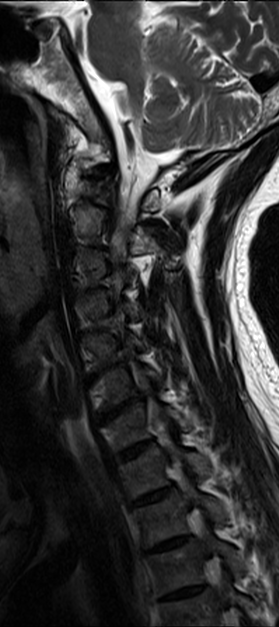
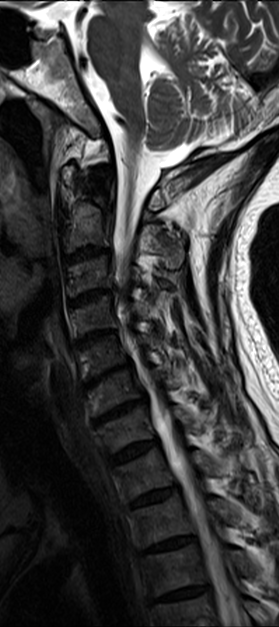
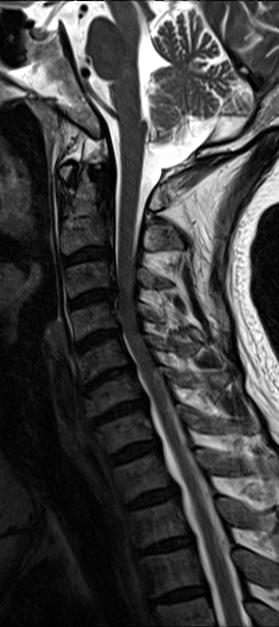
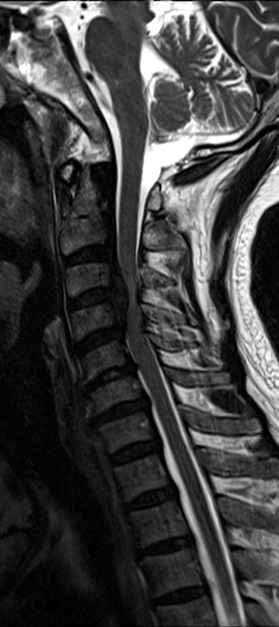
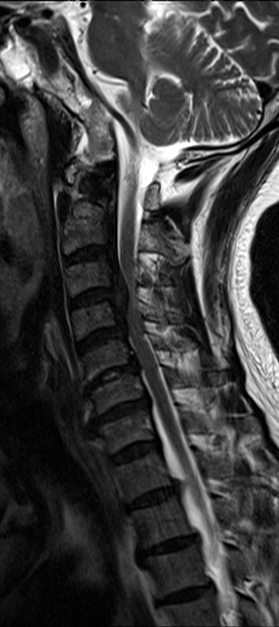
Images 1 to 5: T2-weighted MRI in the sagittal plane.
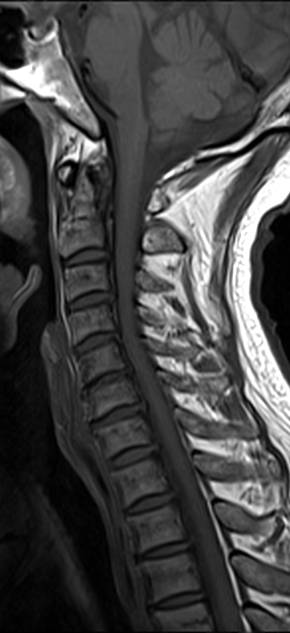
Image 6: T1-weighted MRI in the sagittal plane.
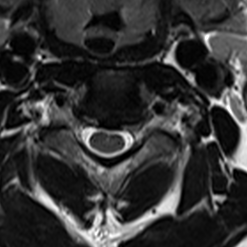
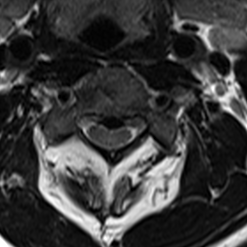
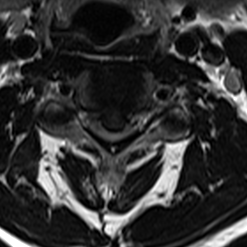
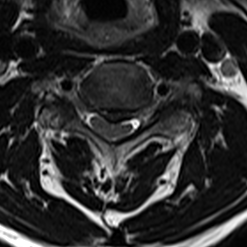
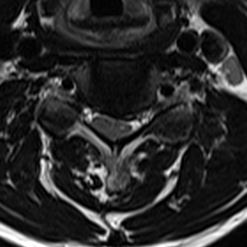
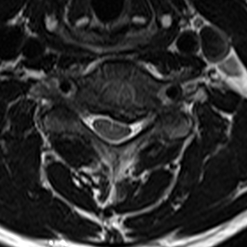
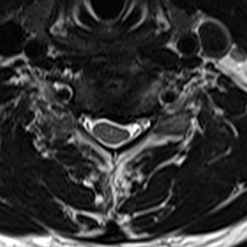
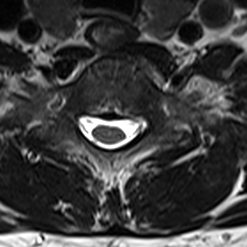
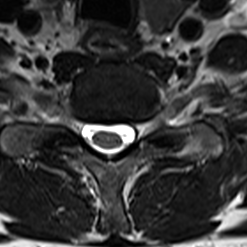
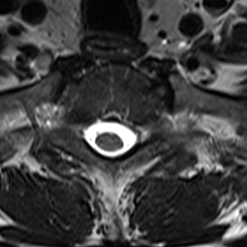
Images 7 to 16: transverse T2 MRI.
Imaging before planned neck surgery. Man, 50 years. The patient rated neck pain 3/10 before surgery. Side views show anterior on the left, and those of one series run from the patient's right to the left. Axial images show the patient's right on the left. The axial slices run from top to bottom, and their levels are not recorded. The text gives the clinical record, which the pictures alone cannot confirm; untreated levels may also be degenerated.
The patient has symptomatic cervical spondylosis. The levels chosen for surgery are C4/C5, C5/C6 and C6/C7. Surgery was combined ACDF and ACCF at C4/C5, C5/C6 and C6/C7.